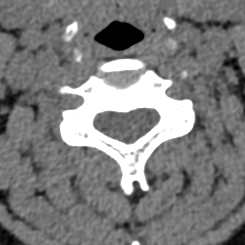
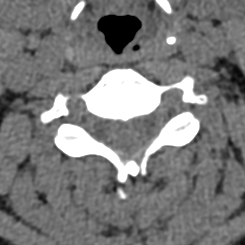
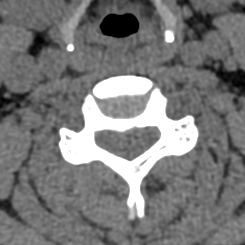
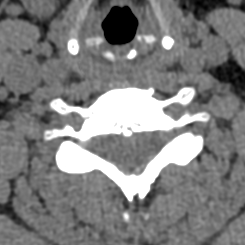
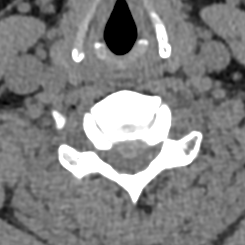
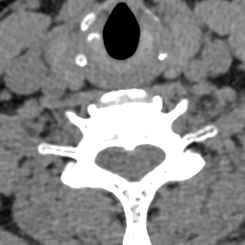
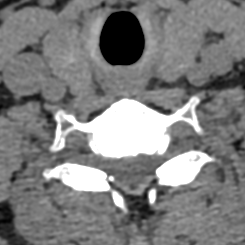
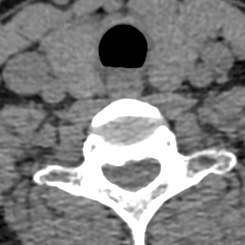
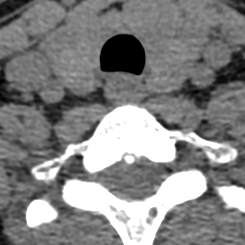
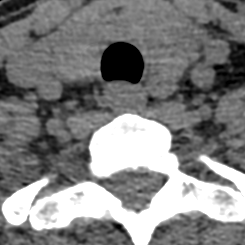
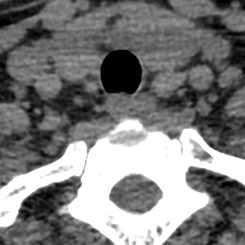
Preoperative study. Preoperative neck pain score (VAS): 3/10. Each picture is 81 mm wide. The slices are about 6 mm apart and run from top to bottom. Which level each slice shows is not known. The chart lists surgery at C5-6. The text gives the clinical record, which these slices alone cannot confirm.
Cervical spine, axial CT in a soft-tissue window. The patient has spondylosis of the cervical spine. The patient went on to anterior discectomy and fusion.